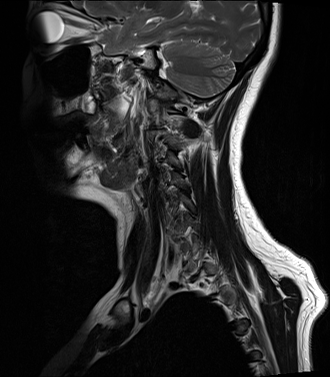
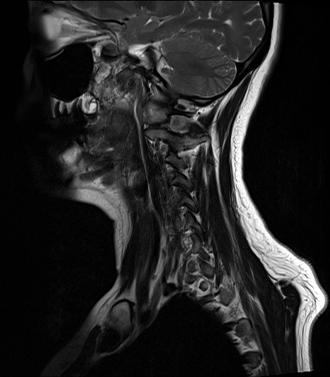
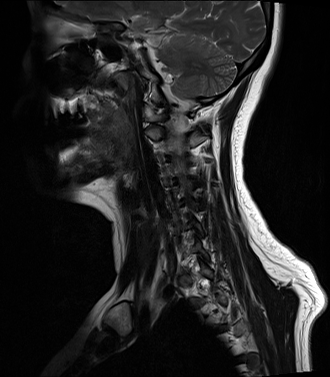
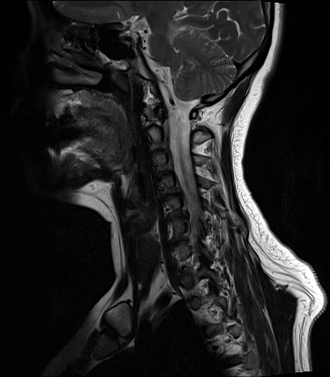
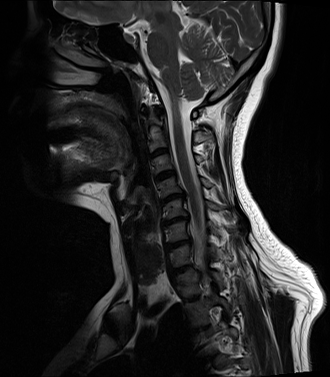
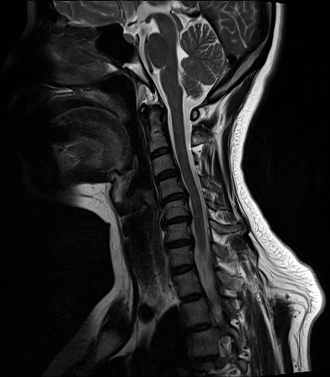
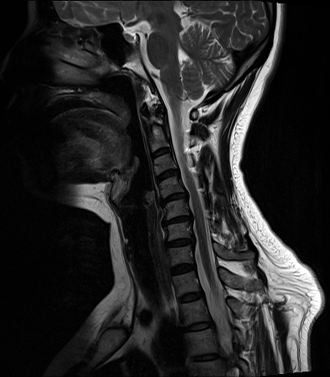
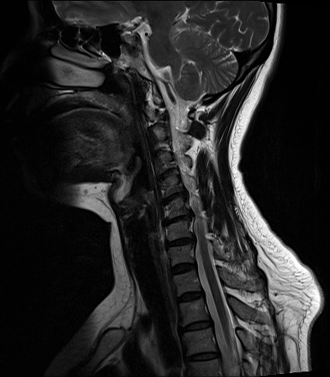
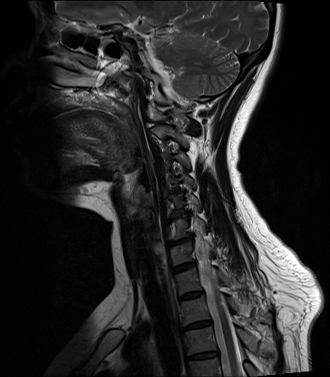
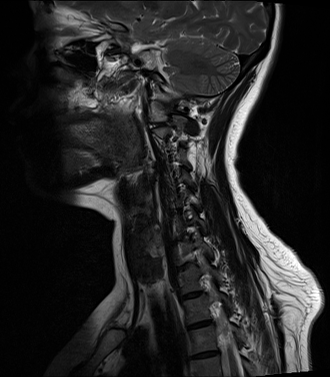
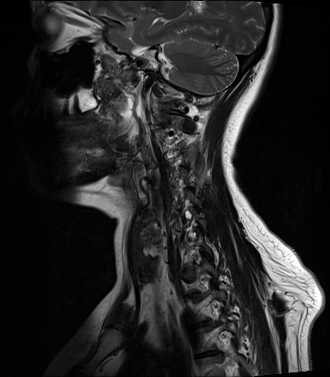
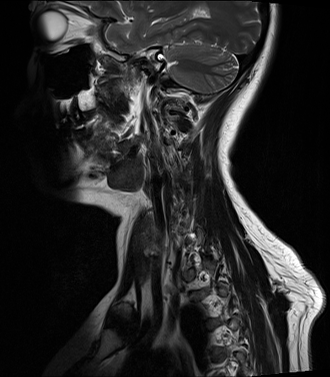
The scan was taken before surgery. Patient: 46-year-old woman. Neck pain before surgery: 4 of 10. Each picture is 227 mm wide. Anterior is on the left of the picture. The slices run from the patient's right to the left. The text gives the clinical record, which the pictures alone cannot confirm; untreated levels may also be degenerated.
- Cervical spine, T2-weighted MRI in the sagittal plane.
- The clinical diagnosis was cervical spondylosis.
- Two disc levels were treated: C4/C5 and C5/C6.